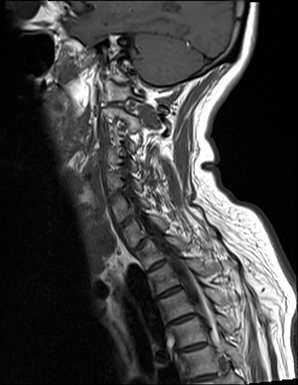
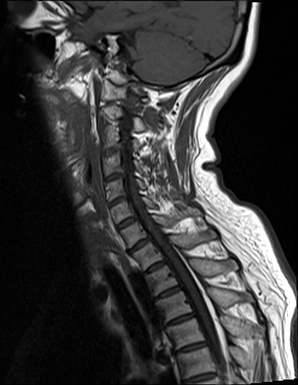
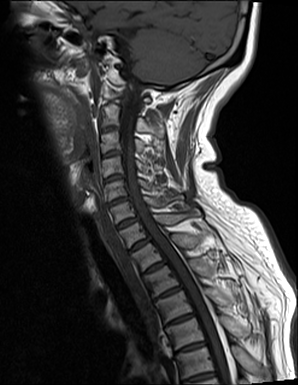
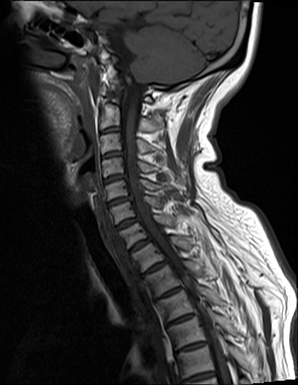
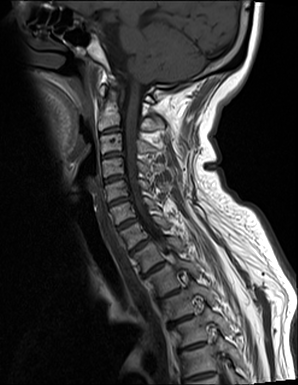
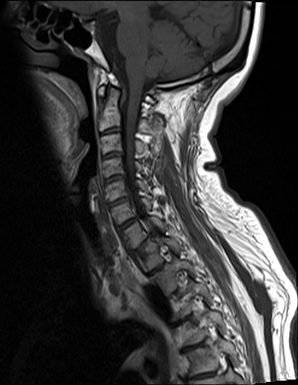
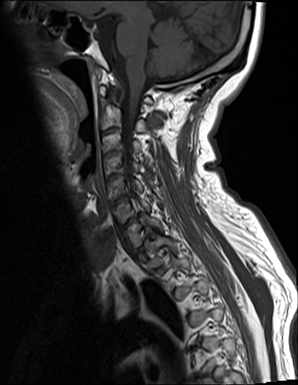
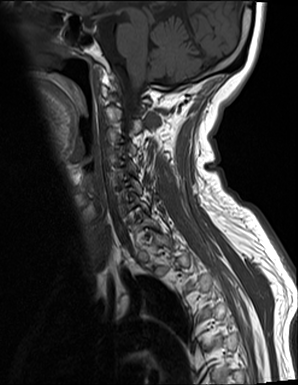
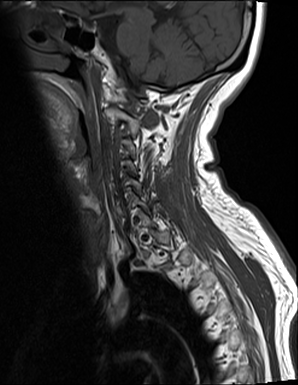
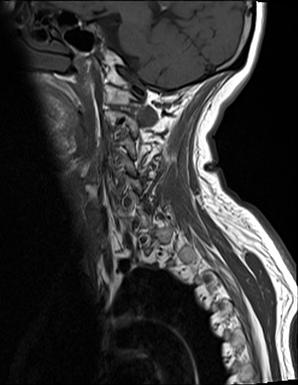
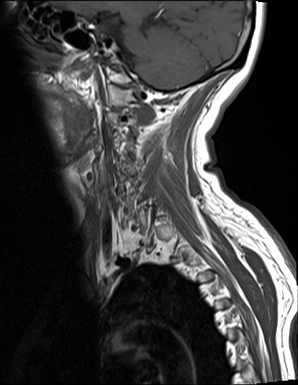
Images 1 to 11: sagittal T1-weighted MRI.
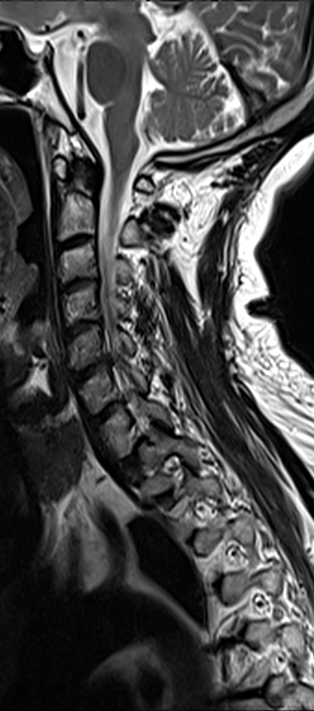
Image 12: sagittal T2-weighted MRI.
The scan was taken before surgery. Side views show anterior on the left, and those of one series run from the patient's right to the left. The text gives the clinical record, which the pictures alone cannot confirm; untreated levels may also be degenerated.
Clinical diagnosis: symptomatic cervical spondylosis. The treated levels are C3-4, C4-5, C5-6 and C6-7. Surgery was ACDF at C3-4, C4-5, C5-6 and C6-7.